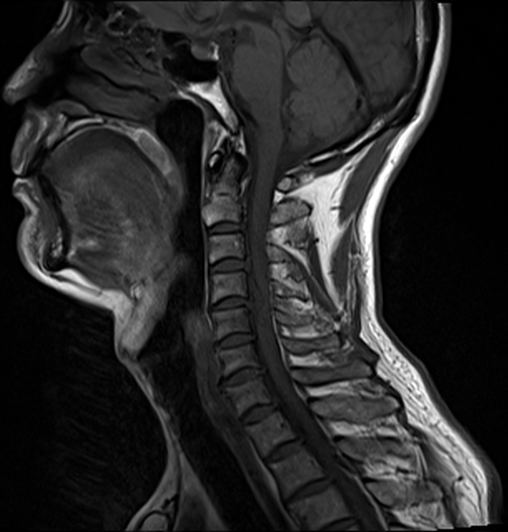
Image 1: sagittal T1-weighted MRI.
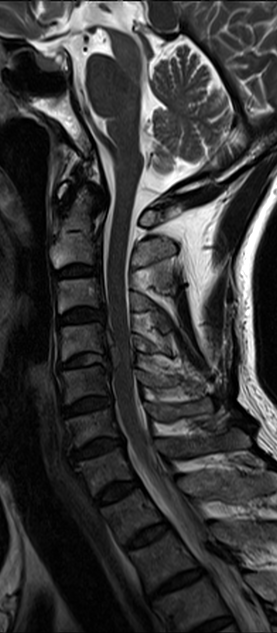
Image 2: T2-weighted MRI in the sagittal plane.
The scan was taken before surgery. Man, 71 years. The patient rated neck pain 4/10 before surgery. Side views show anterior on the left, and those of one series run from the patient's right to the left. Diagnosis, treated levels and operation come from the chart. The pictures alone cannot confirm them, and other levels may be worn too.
Diagnosis: spondylosis of the cervical spine. Two disc levels were treated: C3-C4 and C4-C5. The patient went on to ACDF at C3-C4 and C4-C5.